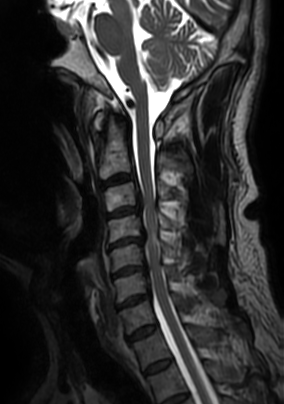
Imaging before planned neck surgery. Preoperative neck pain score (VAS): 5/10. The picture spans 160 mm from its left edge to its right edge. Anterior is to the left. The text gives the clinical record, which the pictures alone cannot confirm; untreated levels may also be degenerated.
Cervical spine, T2-weighted MRI in the sagittal plane. Diagnosis: spondylosis of the cervical spine. Surgery treated C3/C4, C4/C5 and C5/C6. Treatment: anterior cervical discectomy and fusion (ACDF), C3/C4, C4/C5 and C5/C6.